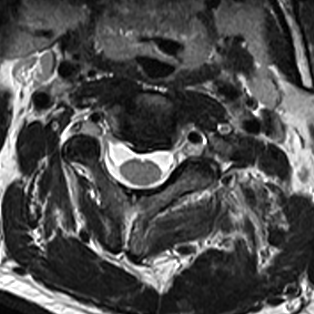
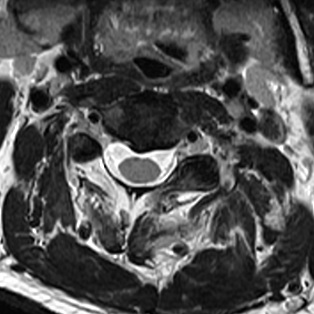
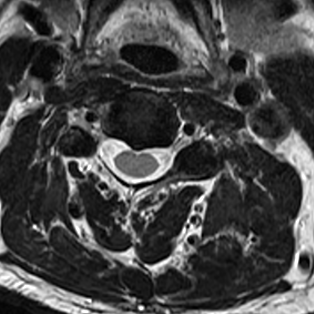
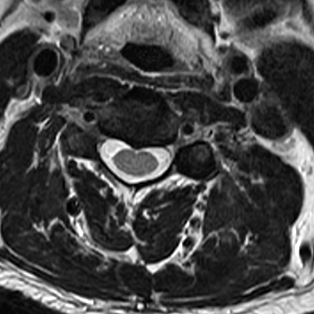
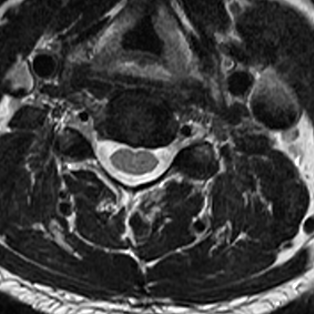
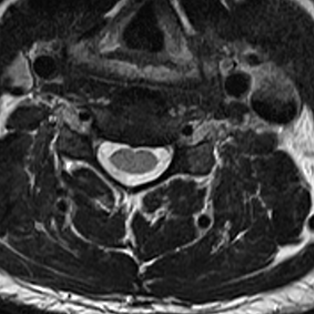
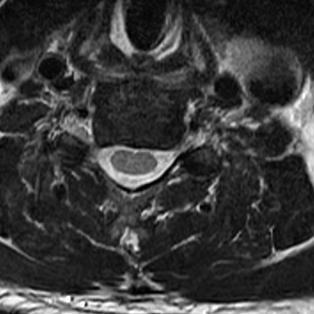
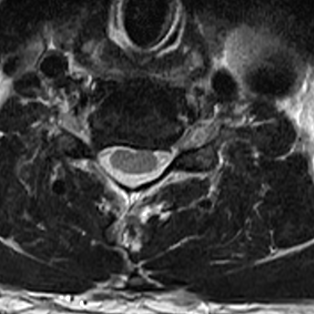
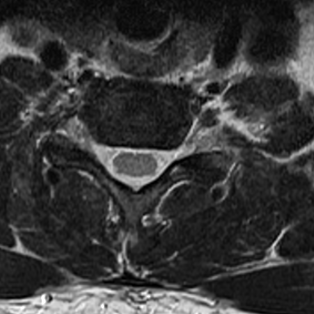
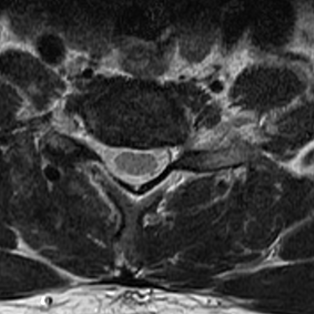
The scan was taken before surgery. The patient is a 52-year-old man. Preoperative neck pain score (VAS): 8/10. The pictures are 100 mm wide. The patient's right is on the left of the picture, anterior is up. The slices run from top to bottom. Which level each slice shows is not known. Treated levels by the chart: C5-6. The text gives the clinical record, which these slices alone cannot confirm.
- This is an axial T2-weighted MRI of the neck.
- Clinical diagnosis: spondylosis of the cervical spine.
- The patient went on to ACDF.